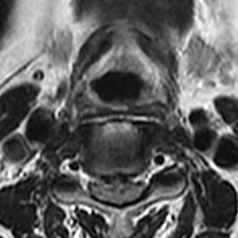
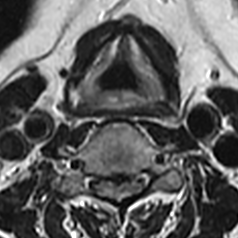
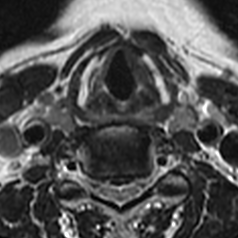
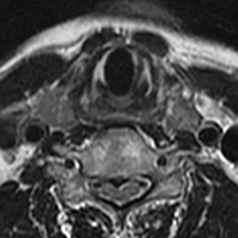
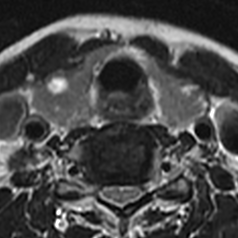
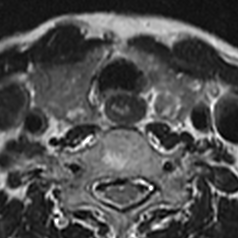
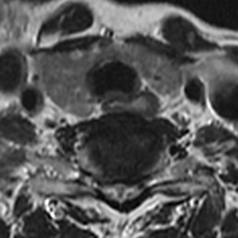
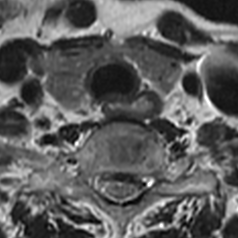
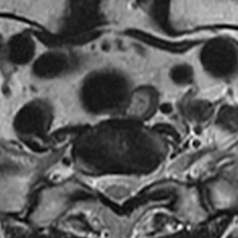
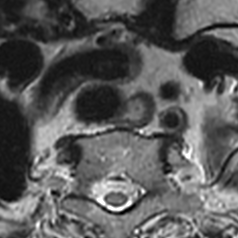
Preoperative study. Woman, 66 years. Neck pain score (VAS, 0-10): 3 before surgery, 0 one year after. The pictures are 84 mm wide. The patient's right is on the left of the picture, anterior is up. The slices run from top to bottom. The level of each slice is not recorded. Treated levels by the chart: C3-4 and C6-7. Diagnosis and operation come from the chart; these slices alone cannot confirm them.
{"study": "transverse T2 MRI", "clinical_diagnosis": "cervical spondylosis", "operation": "anterior cervical discectomy and fusion"}